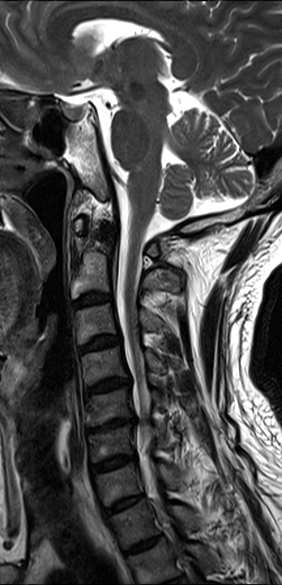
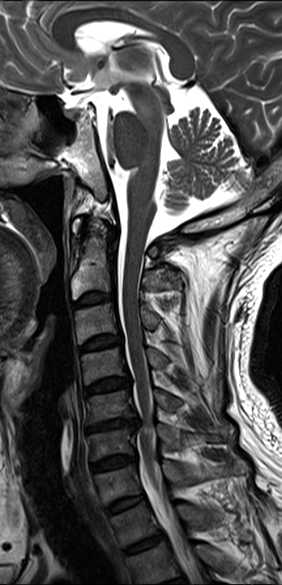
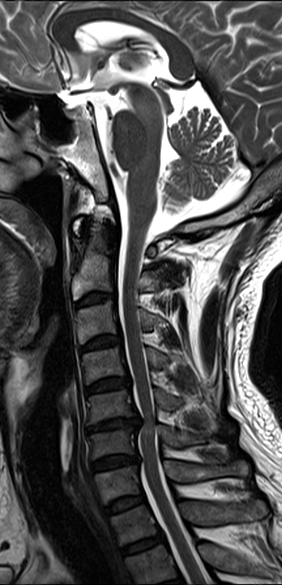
Images 1 to 3: sagittal T2 MRI.
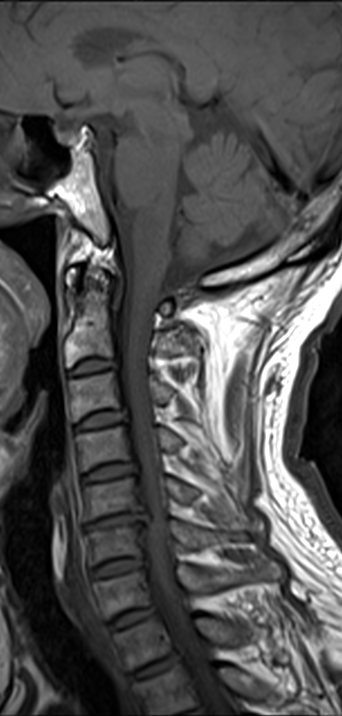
Image 4: sagittal T1 MRI.
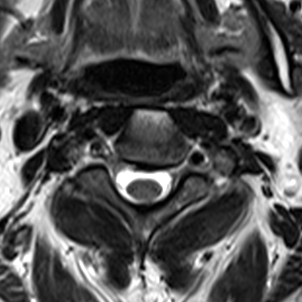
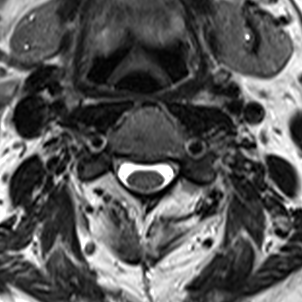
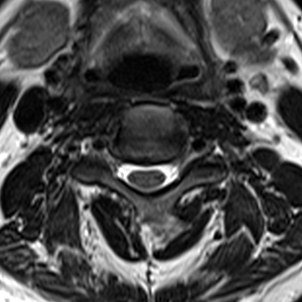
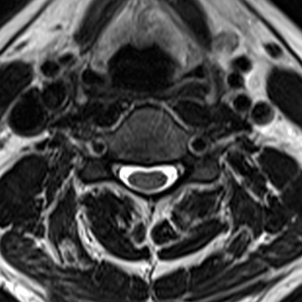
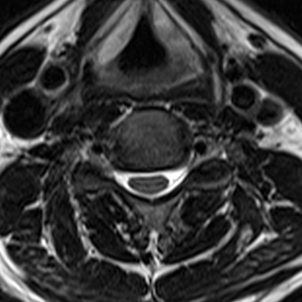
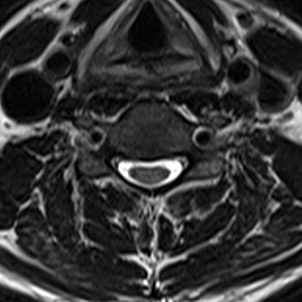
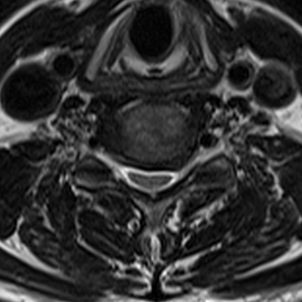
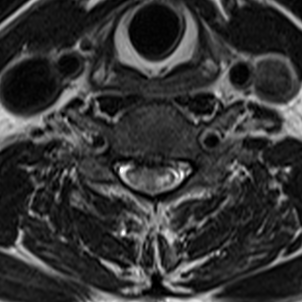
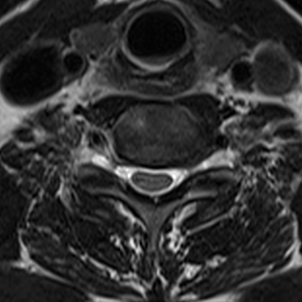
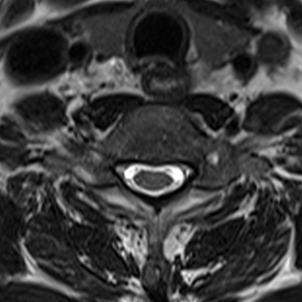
Images 5 to 14: T2-weighted MRI in the axial plane.
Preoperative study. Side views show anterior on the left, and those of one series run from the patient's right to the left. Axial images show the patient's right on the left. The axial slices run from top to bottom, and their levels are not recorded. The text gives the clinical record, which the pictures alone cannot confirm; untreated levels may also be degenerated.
{"study": "cervical spine", "clinical_diagnosis": "cervical spondylosis", "levels": ["C5-6"], "operation": "ACDF"}